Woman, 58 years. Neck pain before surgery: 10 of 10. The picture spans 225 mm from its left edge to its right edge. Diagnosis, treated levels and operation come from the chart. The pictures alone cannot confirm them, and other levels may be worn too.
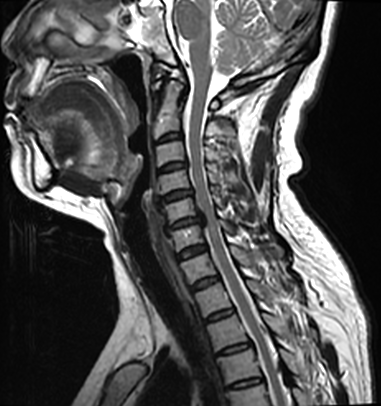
This is a T2-weighted MRI in the sagittal plane of the neck. The patient has symptomatic cervical spondylosis. One disc level was treated: C5-6. Surgery was anterior cervical discectomy and fusion (ACDF) at C5-6.